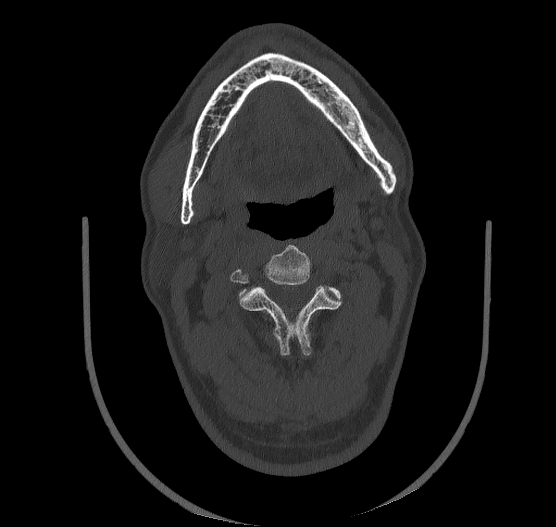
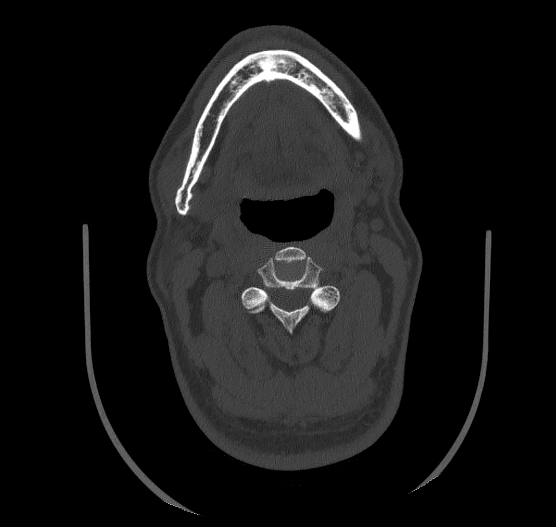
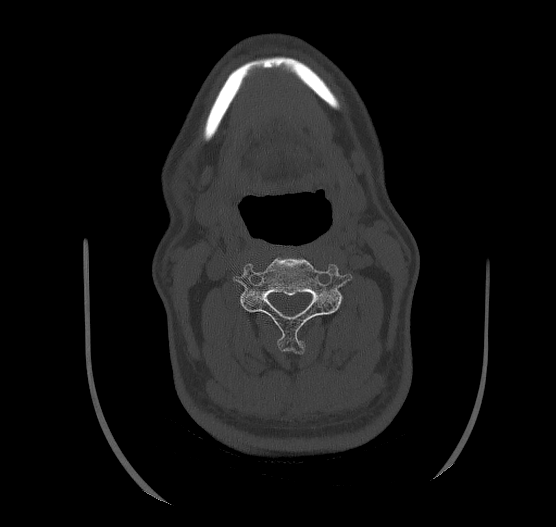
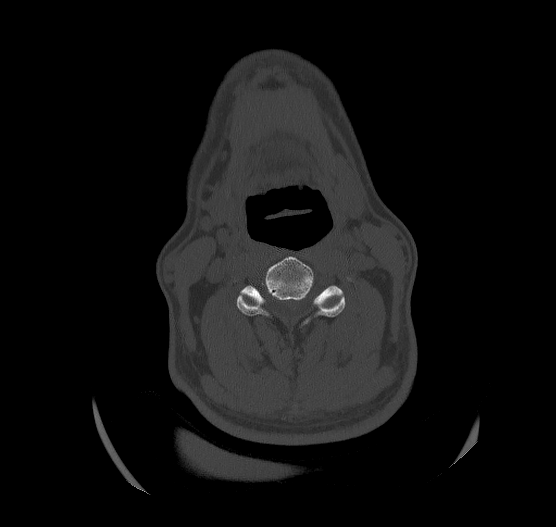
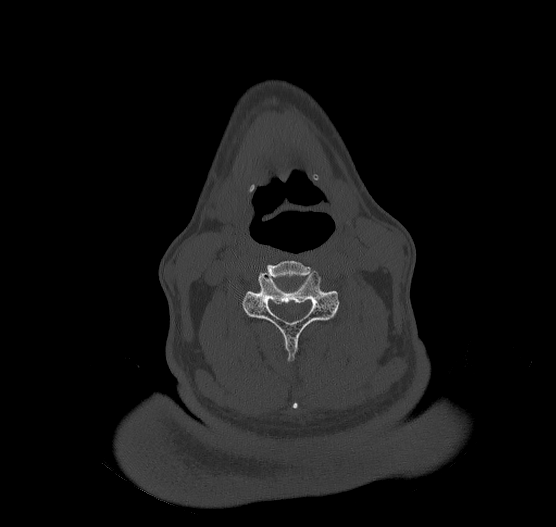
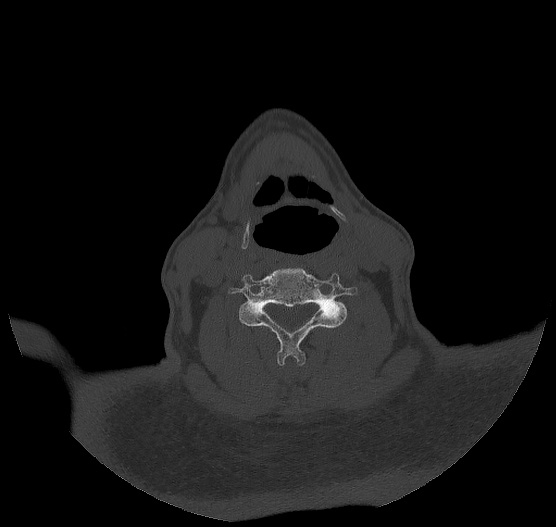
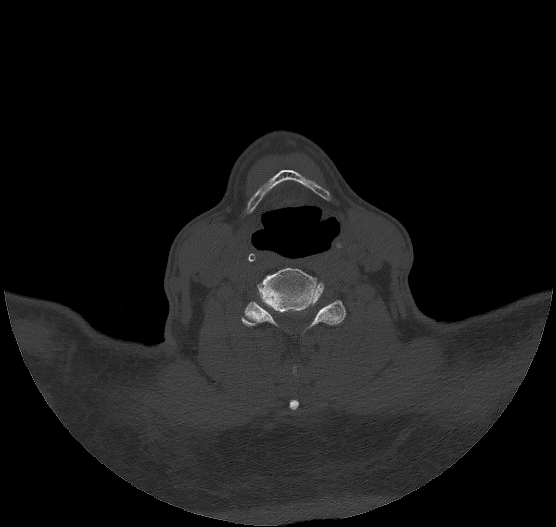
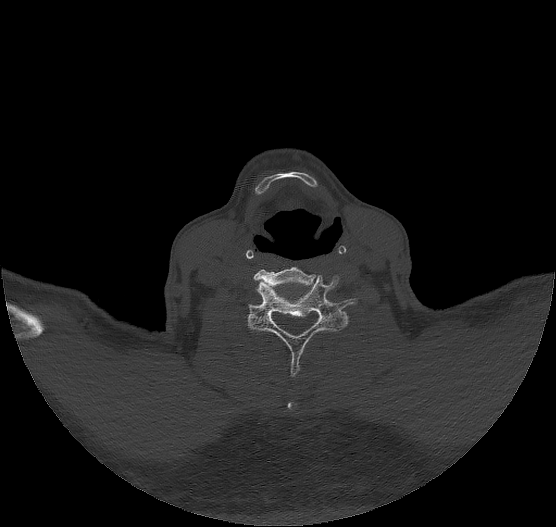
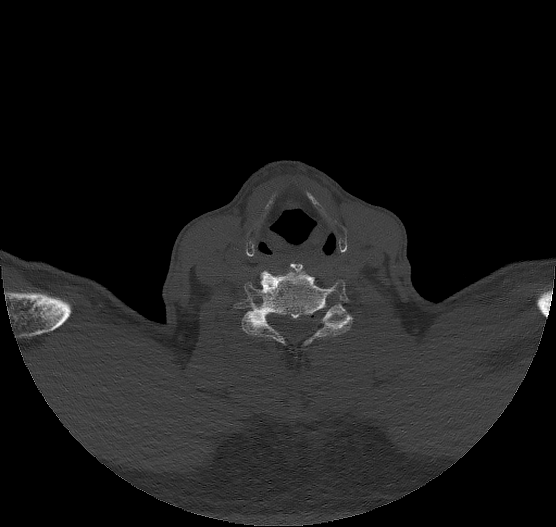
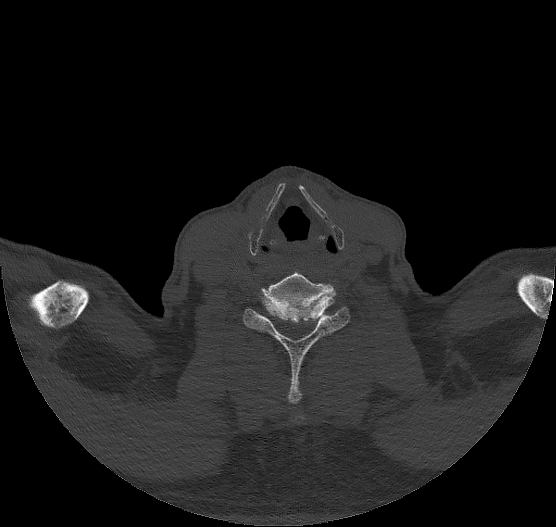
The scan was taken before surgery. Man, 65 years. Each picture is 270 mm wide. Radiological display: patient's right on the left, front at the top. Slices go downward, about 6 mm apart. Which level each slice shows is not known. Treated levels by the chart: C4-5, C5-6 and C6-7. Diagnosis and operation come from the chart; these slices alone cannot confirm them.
{"study": "axial CT in a bone window", "clinical_diagnosis": "mixed cervical spondylotic myelopathy and radiculopathy", "operation": "anterior cervical corpectomy and fusion"}